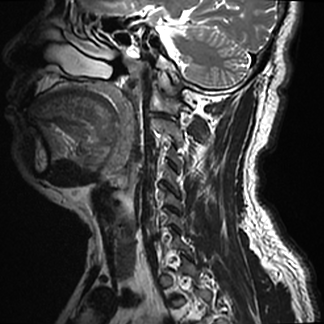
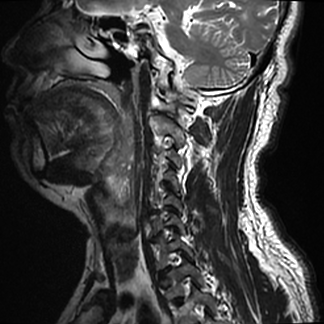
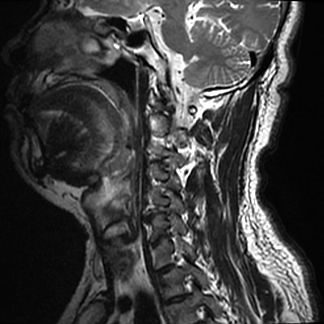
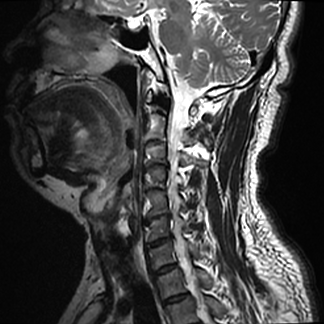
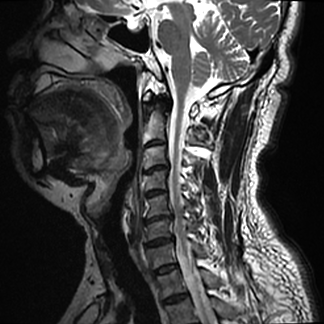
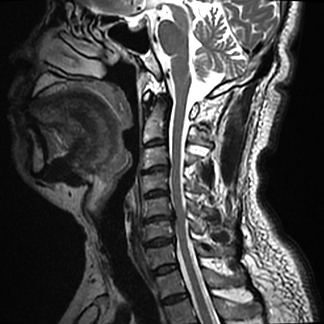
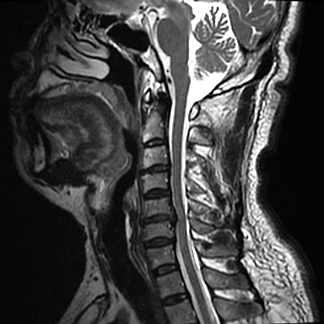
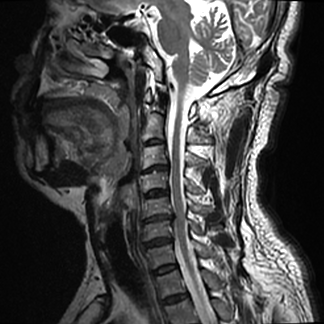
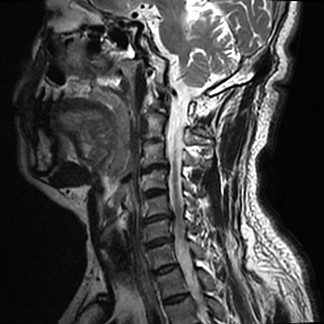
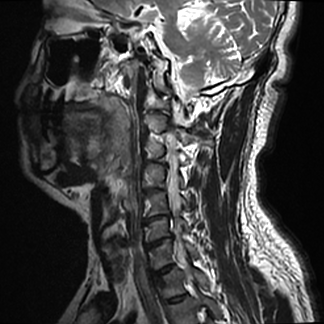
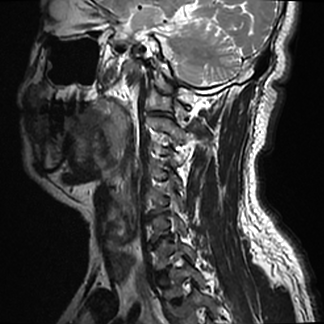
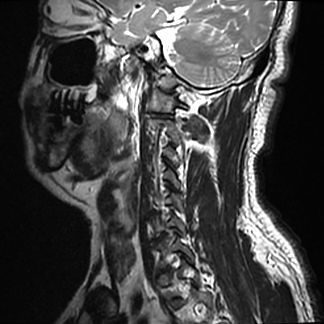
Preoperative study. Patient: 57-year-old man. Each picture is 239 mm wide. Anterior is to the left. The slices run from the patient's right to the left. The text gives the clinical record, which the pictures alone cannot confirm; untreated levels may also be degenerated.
- T2-weighted MRI in the sagittal plane of the cervical spine.
- The clinical diagnosis was symptomatic cervical spondylosis.
- Surgery treated C5-6.
- The patient went on to anterior discectomy and fusion at C5-6.